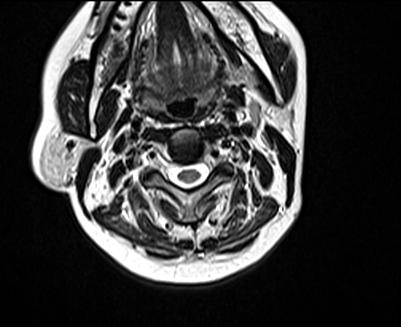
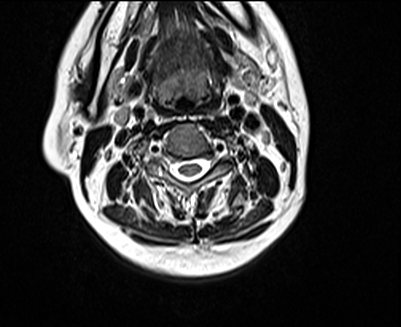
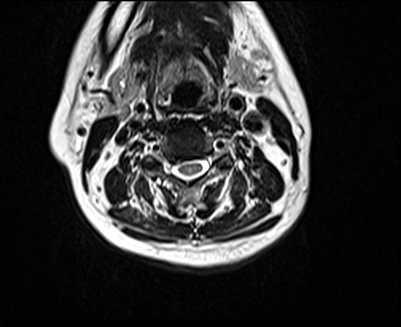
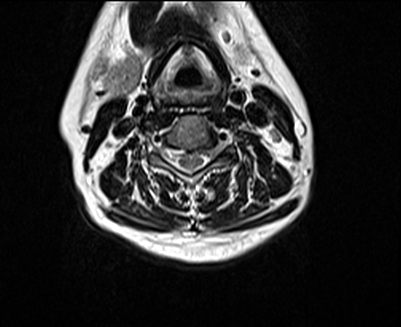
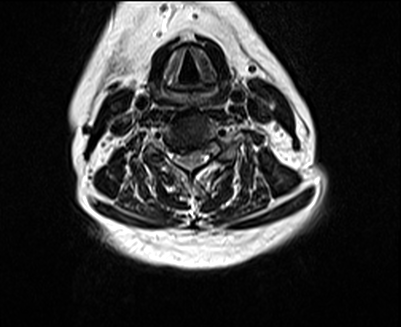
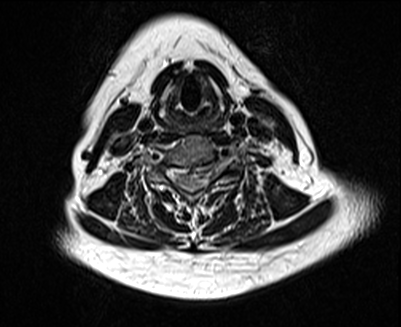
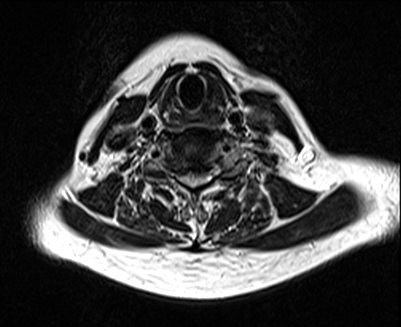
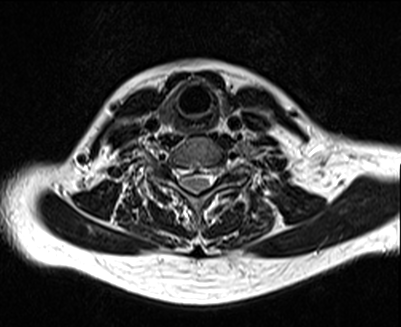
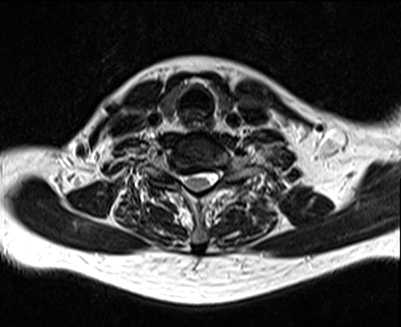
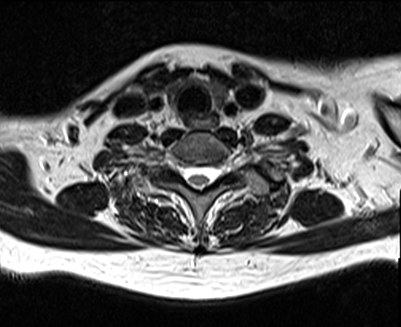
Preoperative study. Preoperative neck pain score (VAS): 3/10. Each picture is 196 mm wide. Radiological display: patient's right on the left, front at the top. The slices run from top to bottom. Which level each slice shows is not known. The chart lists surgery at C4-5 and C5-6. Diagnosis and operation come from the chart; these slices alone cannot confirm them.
Transverse T2 MRI of the cervical spine. The patient has symptomatic cervical spondylosis. Treatment: ACDF.